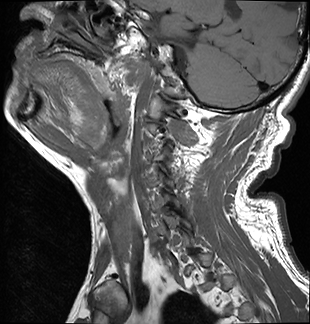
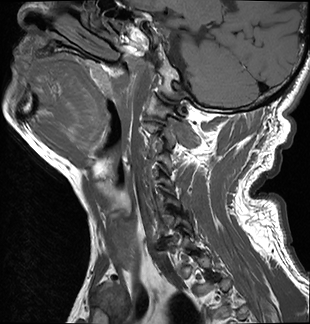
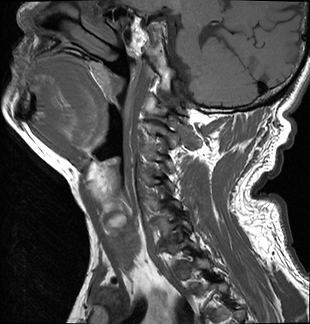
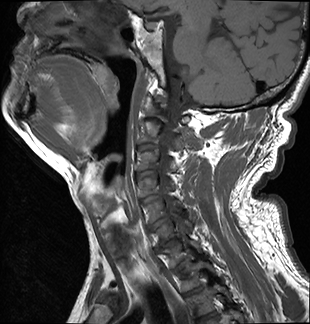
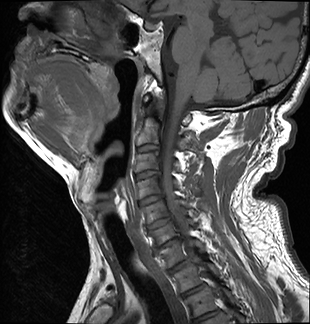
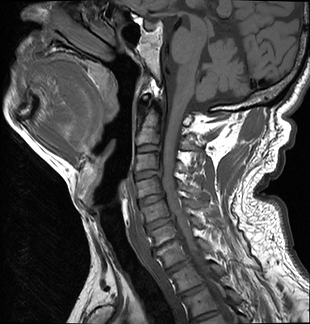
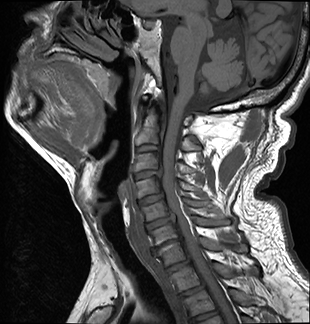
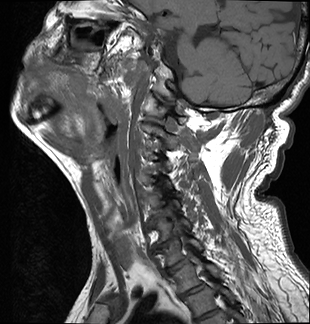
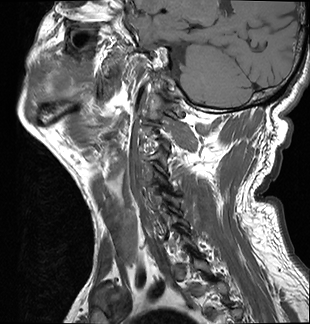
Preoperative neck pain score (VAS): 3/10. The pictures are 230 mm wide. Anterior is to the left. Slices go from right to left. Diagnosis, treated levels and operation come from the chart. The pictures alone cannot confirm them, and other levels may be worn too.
- Sagittal T1-weighted MRI of the cervical spine.
- Clinical diagnosis: spondylosis of the cervical spine.
- Surgery treated C3/C4, C4/C5, C5/C6 and C6/C7.
- The patient went on to anterior cervical discectomy and fusion (ACDF) at C3/C4, C4/C5, C5/C6 and C6/C7.